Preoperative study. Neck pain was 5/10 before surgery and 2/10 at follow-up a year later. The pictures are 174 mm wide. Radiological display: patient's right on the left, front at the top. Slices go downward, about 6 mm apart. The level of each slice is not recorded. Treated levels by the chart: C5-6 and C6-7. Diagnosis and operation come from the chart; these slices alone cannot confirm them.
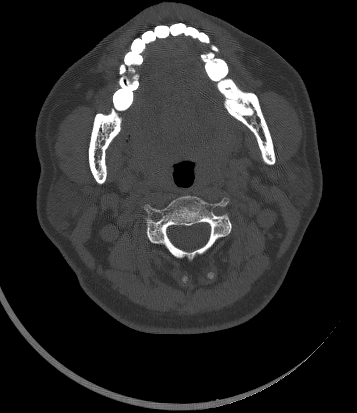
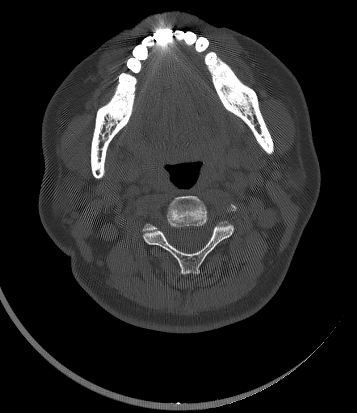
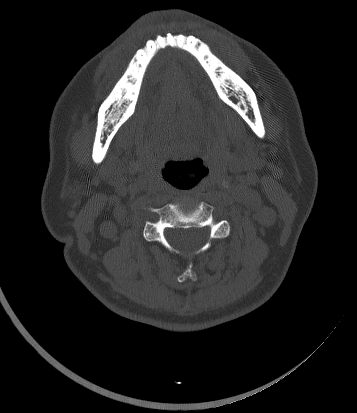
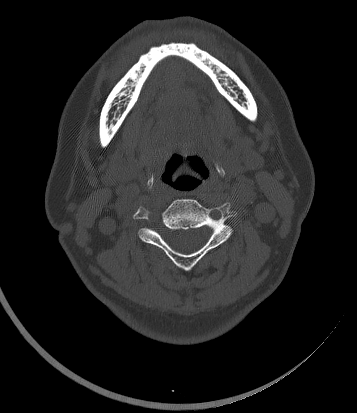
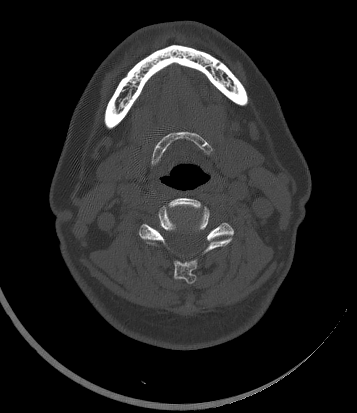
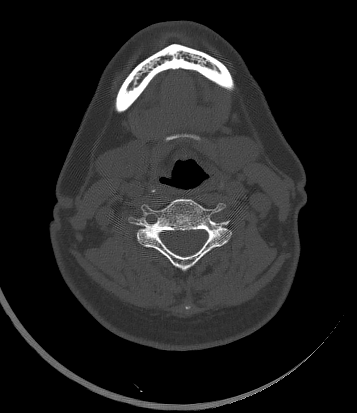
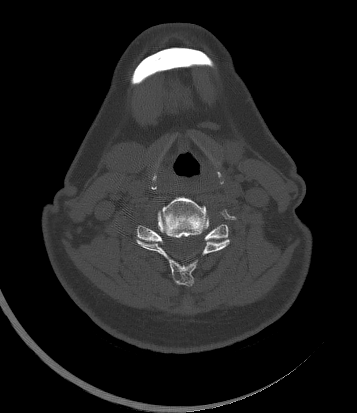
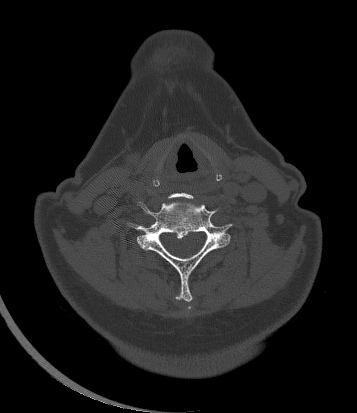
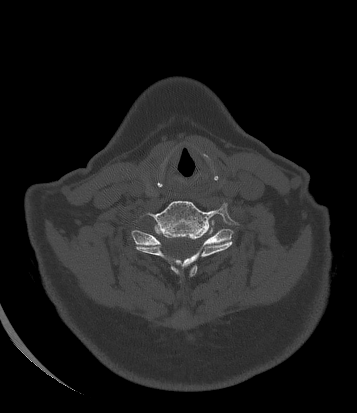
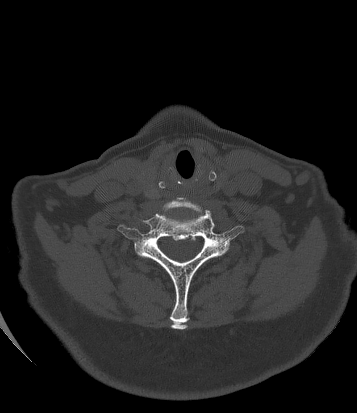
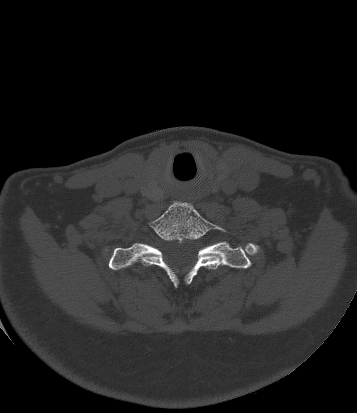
{"study": "transverse CT", "clinical_diagnosis": "spondylosis of the cervical spine", "operation": "anterior cervical discectomy and fusion (ACDF)"}